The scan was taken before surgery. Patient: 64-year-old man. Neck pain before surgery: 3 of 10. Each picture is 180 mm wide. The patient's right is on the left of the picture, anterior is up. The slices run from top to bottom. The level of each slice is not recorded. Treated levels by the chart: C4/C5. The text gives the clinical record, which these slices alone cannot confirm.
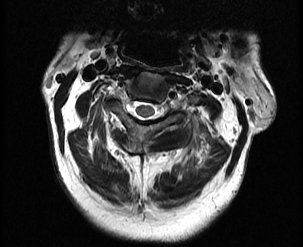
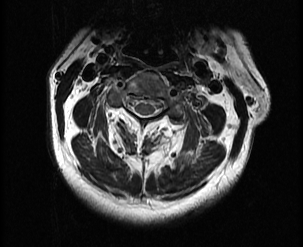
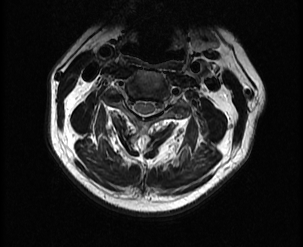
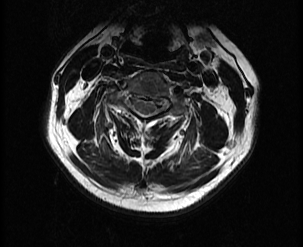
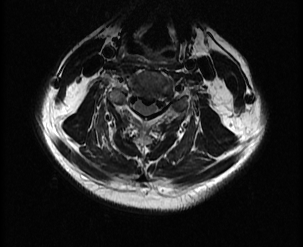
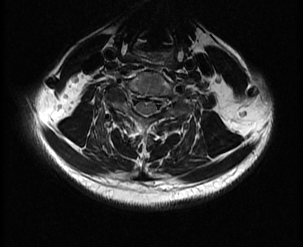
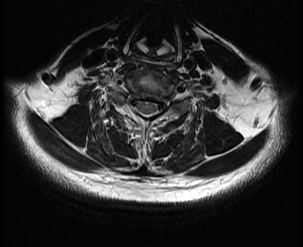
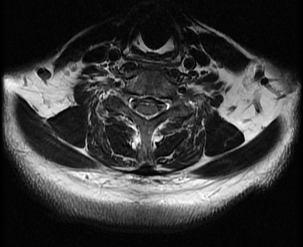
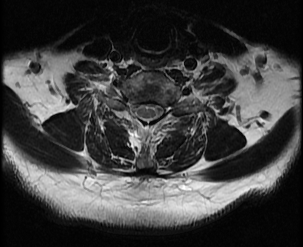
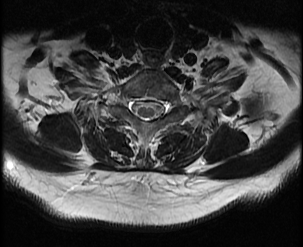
Axial T2-weighted MRI of the cervical spine. Clinical diagnosis: cervical spondylosis with both myelopathy and radiculopathy. The patient went on to anterior cervical discectomy and fusion (ACDF).